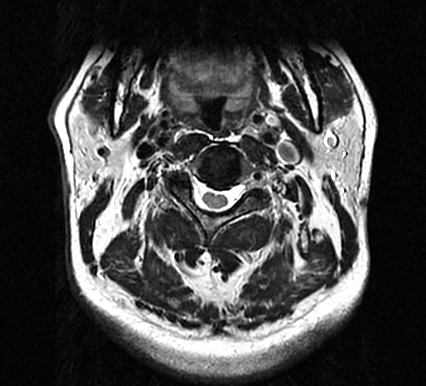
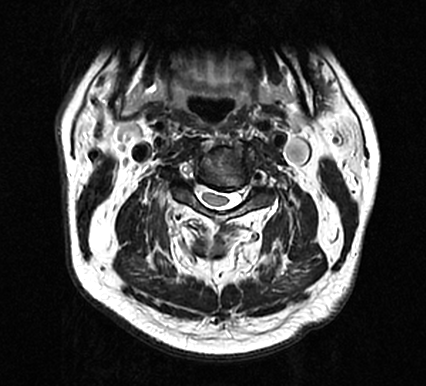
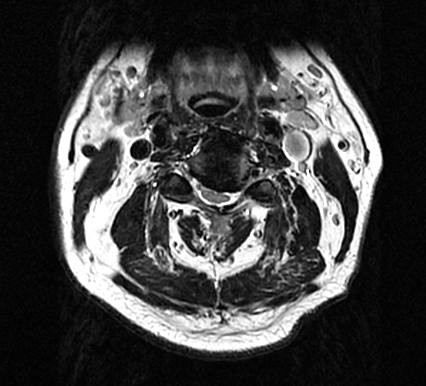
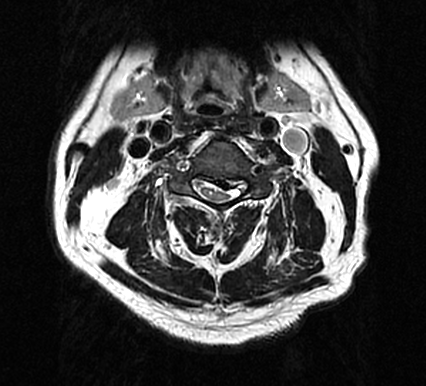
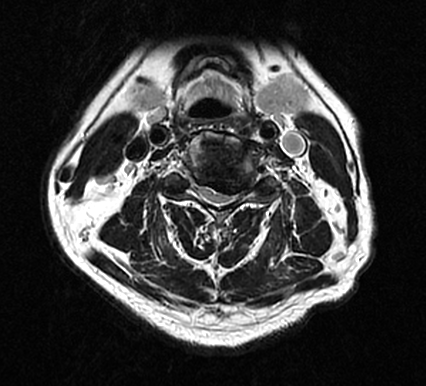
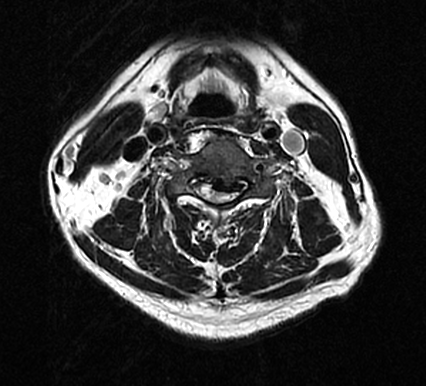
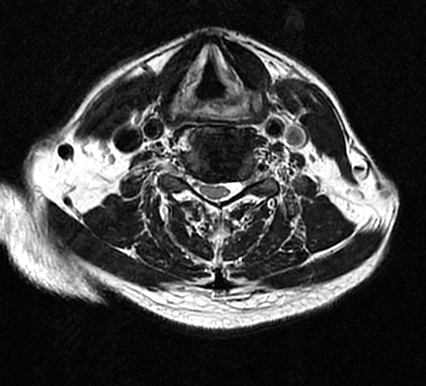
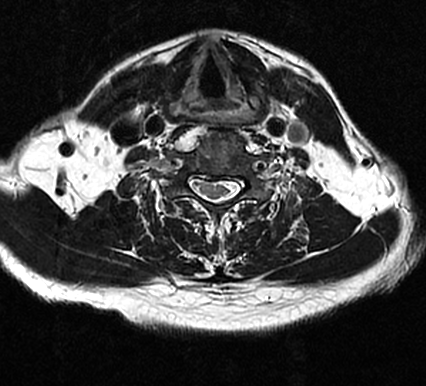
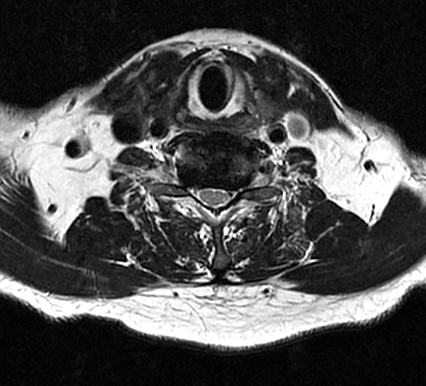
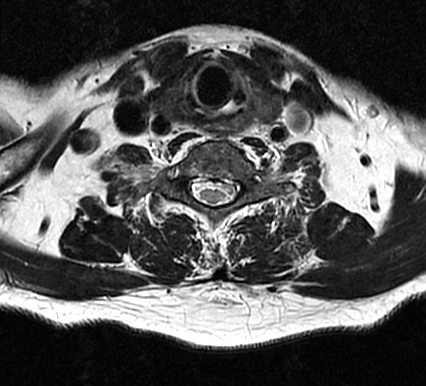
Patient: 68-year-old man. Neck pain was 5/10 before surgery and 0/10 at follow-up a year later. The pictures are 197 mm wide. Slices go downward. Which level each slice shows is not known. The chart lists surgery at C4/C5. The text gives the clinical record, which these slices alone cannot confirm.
Study: T2-weighted MRI in the axial plane of the cervical spine.
Diagnosis: cervical spondylosis with both myelopathy and radiculopathy. Treatment: anterior corpectomy and fusion.